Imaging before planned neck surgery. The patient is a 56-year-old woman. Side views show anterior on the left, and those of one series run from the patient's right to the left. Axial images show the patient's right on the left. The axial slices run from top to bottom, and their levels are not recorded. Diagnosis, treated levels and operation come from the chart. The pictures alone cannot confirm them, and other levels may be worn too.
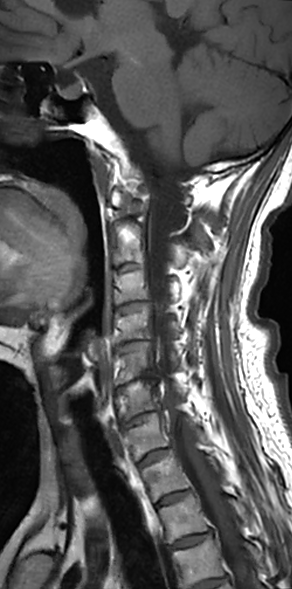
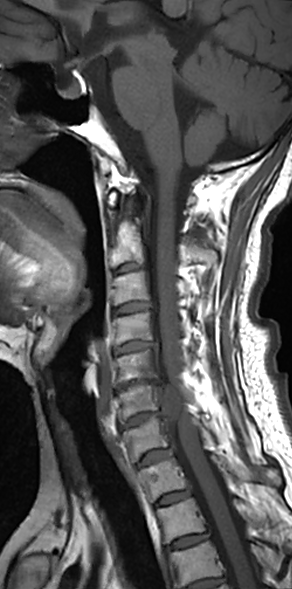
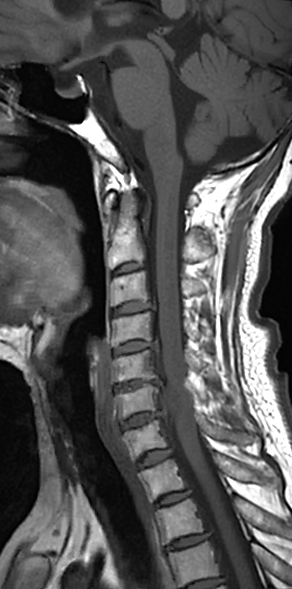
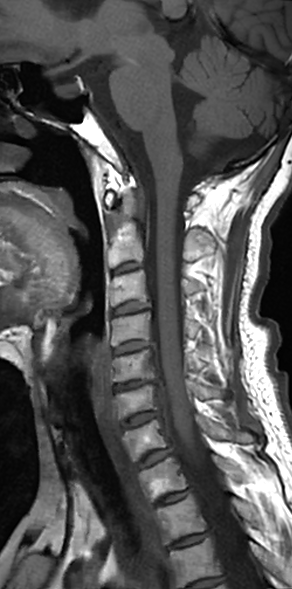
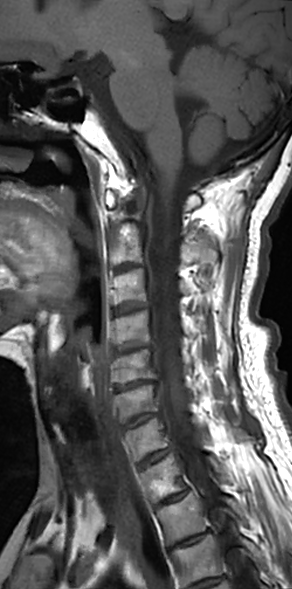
Images 1 to 5: T1-weighted MRI in the sagittal plane.
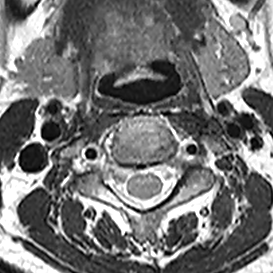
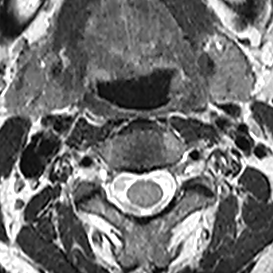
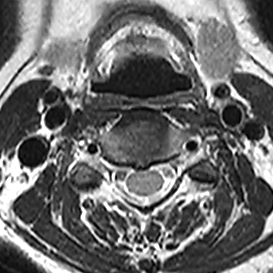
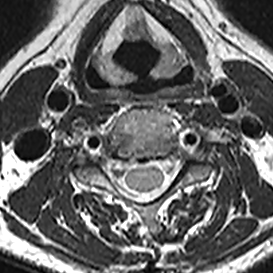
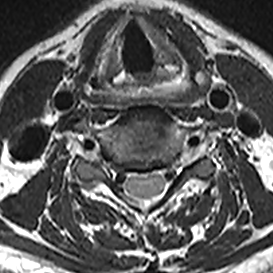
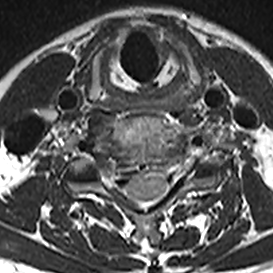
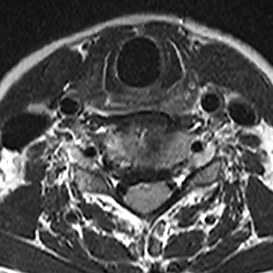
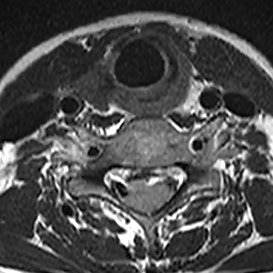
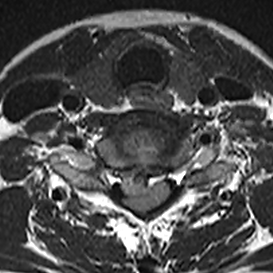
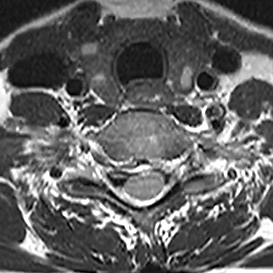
Images 6 to 15: transverse T2 MRI.
The clinical diagnosis was cervical spondylosis. The treated levels are C5/C6 and C6/C7. Surgery was anterior discectomy and fusion at C5/C6 and C6/C7.